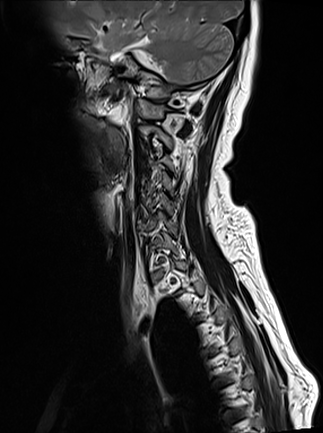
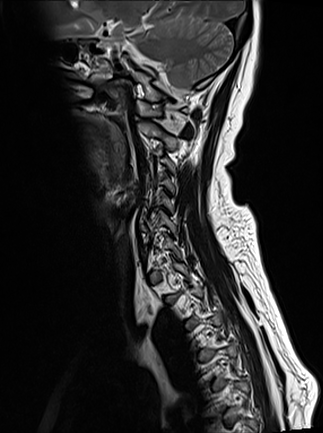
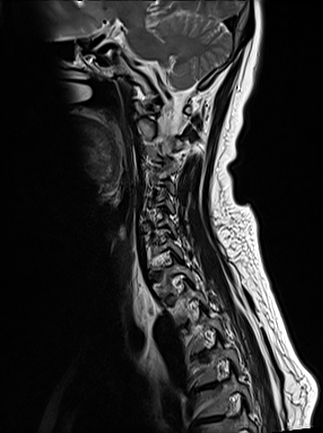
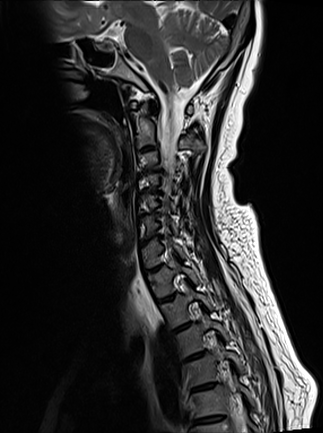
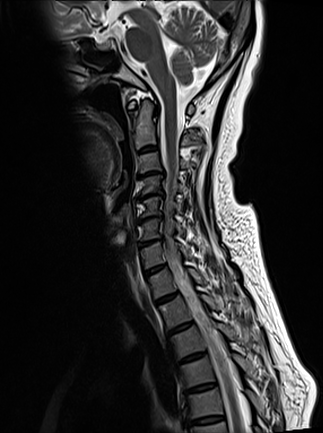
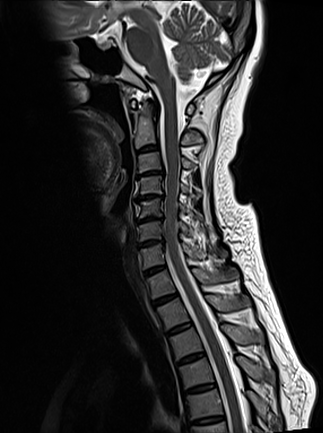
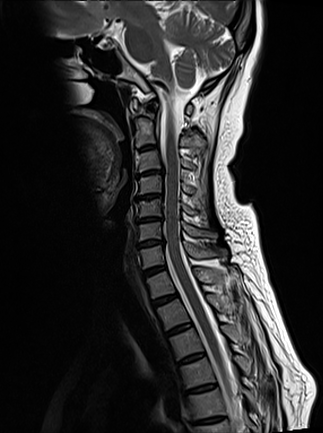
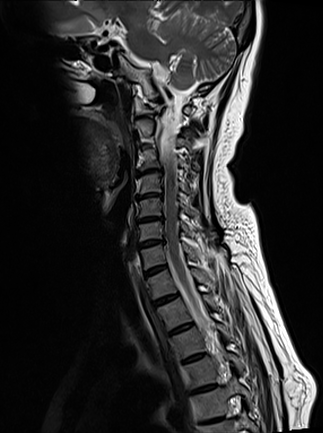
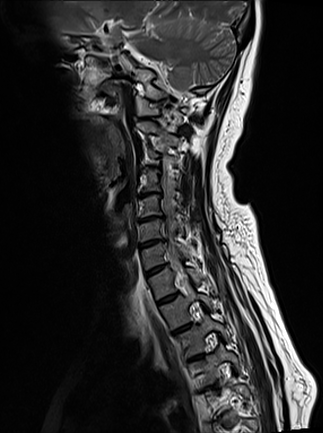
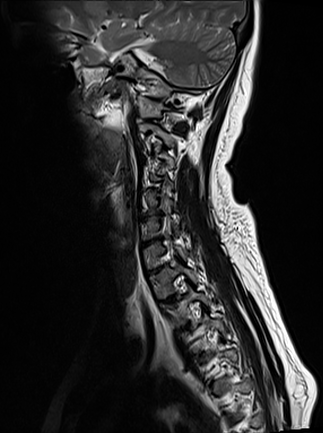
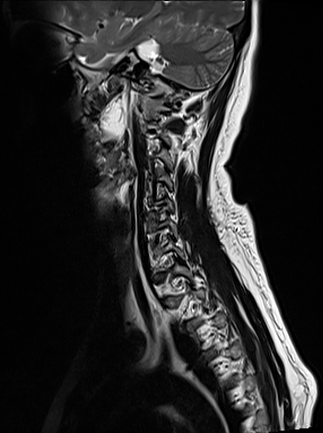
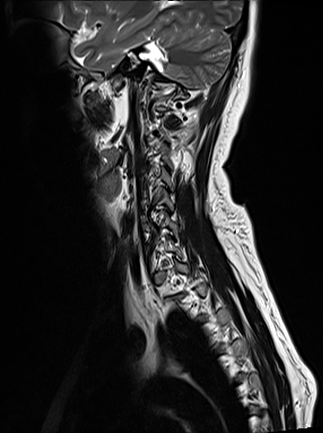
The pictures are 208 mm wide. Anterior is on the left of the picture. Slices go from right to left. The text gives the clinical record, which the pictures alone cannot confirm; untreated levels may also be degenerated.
- This is a sagittal T2-weighted MRI of the neck.
- Diagnosis: symptomatic cervical spondylosis.
- Surgery treated C4-5 and C5-6.
- Surgery was anterior cervical discectomy and fusion (ACDF) at C4-5 and C5-6.